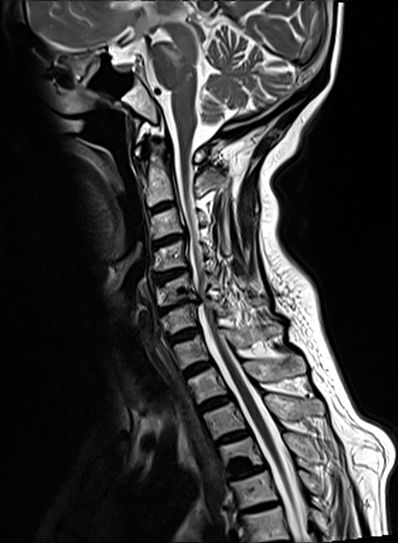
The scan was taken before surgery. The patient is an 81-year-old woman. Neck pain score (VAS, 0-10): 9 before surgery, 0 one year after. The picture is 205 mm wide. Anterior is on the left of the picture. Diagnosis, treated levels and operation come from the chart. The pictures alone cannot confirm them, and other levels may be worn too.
- Cervical spine, sagittal T2-weighted MRI.
- The clinical diagnosis was spondylosis of the cervical spine.
- Surgery treated C5/C6.
- Treatment: anterior cervical discectomy and fusion (ACDF), C5/C6.